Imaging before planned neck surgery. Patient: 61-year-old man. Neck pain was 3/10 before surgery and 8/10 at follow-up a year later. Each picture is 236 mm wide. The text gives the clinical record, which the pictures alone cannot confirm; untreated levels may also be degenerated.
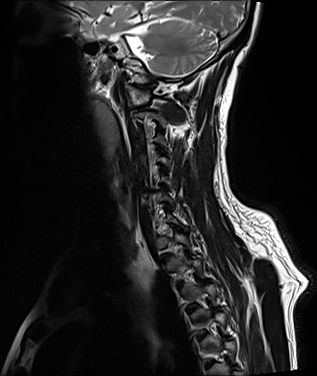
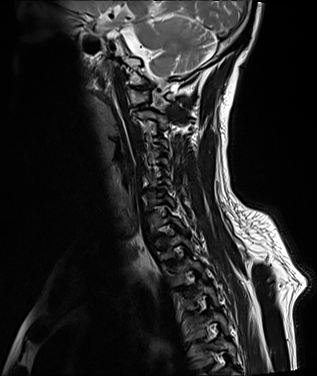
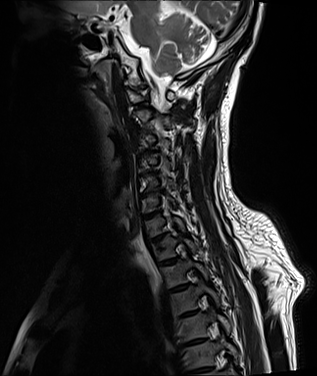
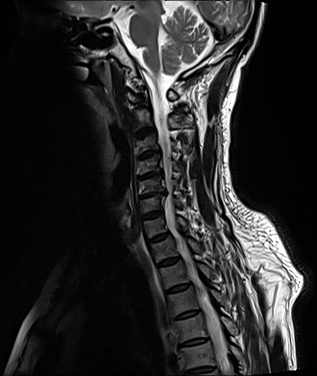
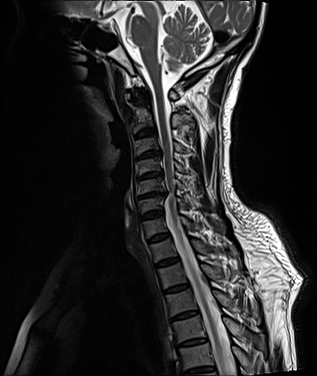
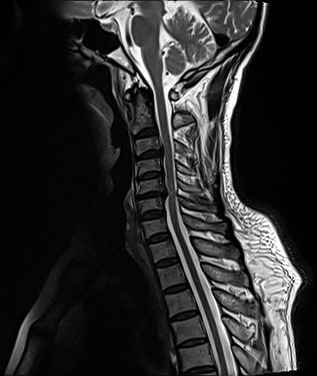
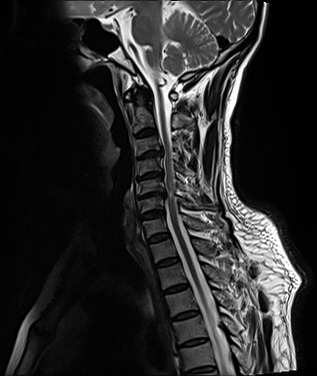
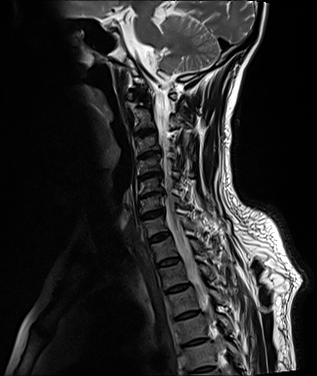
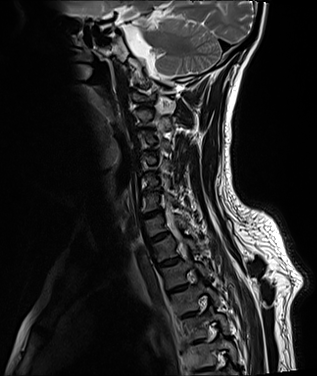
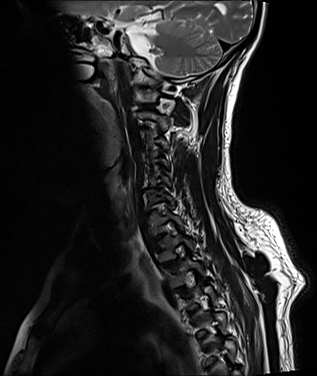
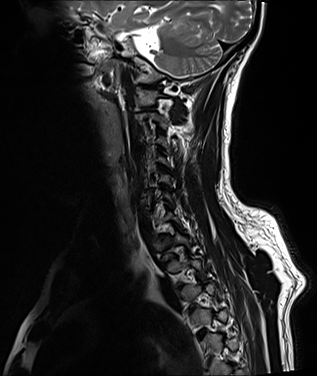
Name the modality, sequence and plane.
This is a sagittal T2-weighted MRI of the neck.
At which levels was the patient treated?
C3-4, C4-5 and C5-6.
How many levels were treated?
Three levels.
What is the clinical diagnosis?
Cervical spondylosis.
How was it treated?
Treatment: anterior discectomy and fusion, C3-4, C4-5 and C5-6.